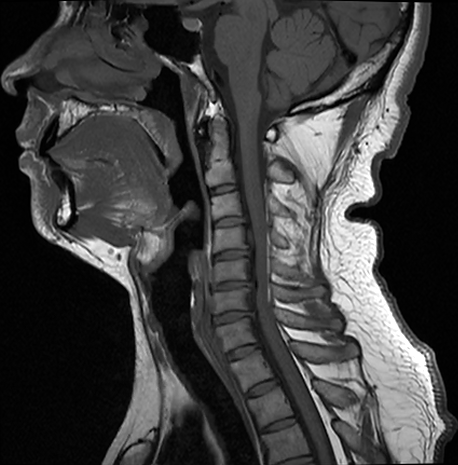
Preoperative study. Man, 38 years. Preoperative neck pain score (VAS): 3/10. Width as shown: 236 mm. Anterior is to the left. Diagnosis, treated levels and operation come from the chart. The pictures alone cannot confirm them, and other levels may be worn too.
- Cervical spine, T1-weighted MRI in the sagittal plane.
- Diagnosis: mixed cervical spondylotic myelopathy and radiculopathy.
- Surgery treated C4-5, C5-6 and C6-7.